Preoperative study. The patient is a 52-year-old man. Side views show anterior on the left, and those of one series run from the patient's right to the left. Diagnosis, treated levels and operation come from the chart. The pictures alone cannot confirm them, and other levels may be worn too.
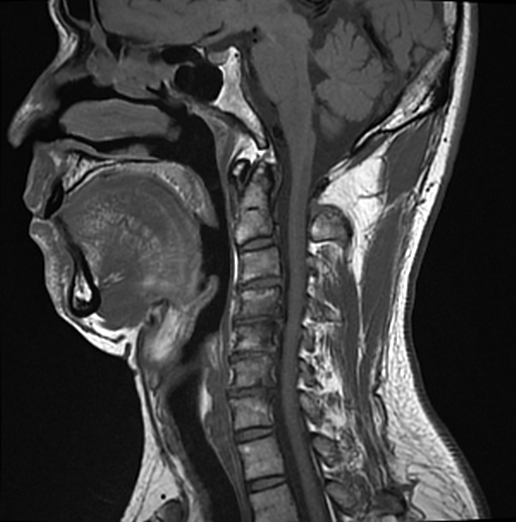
Image 1: T1-weighted MRI in the sagittal plane.
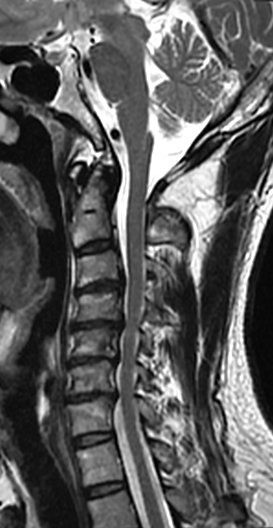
Image 2: sagittal T2-weighted MRI.
Clinical diagnosis: symptomatic cervical spondylosis. The treated level is C4/C5. The patient went on to ACDF at C4/C5.